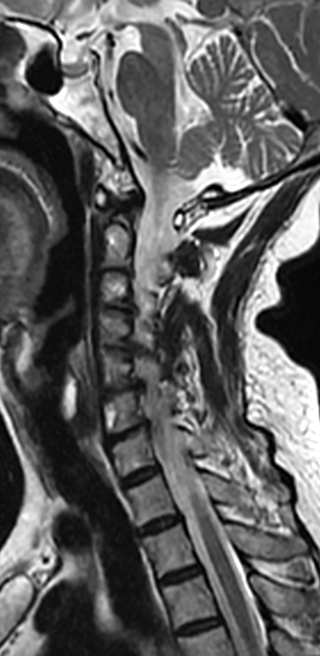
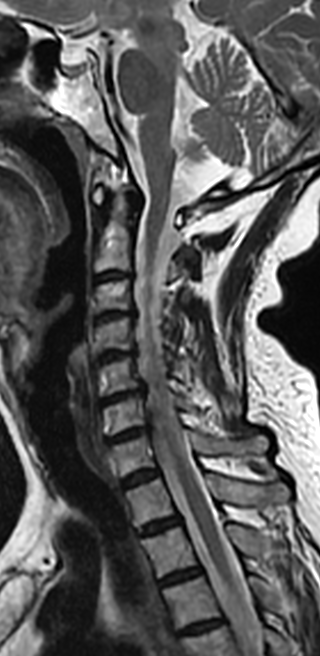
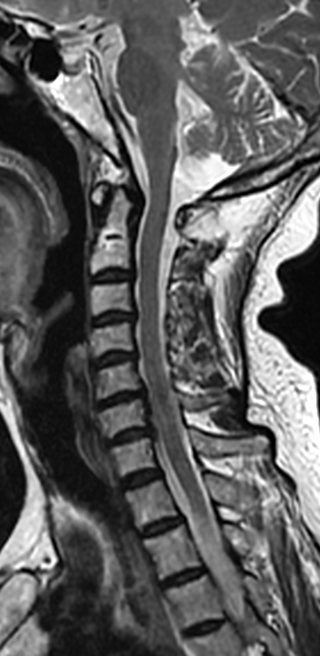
Images 1 to 3: sagittal T2 MRI.
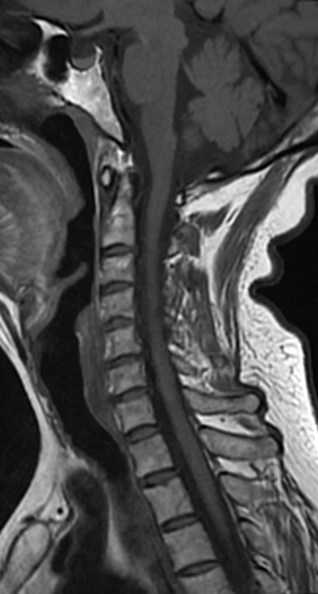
Image 4: T1-weighted MRI in the sagittal plane.
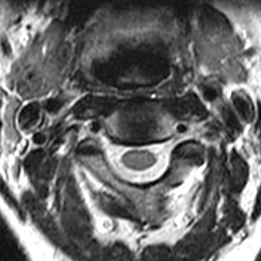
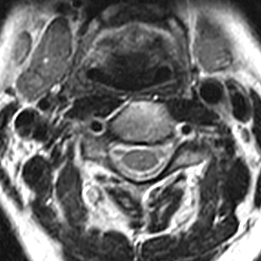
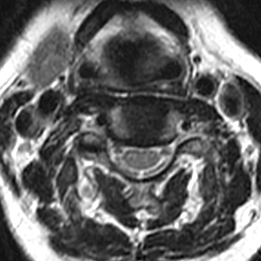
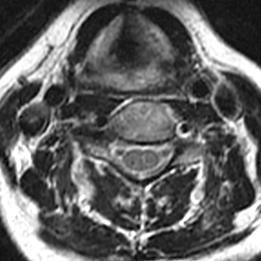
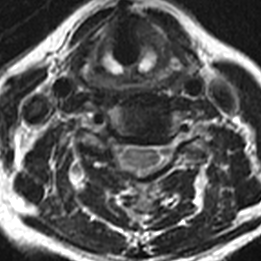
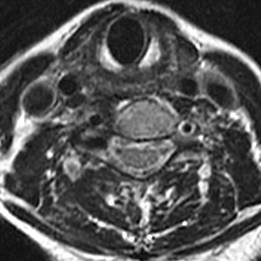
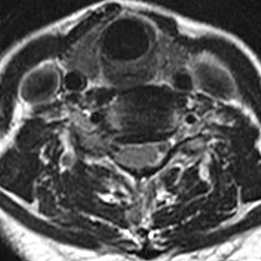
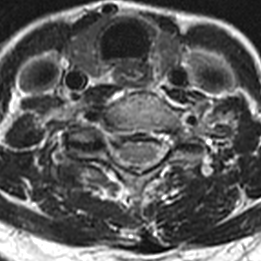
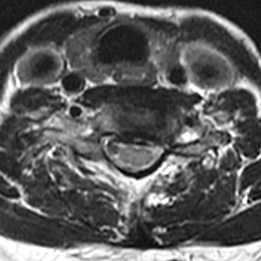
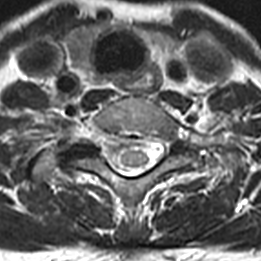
Images 5 to 14: T2-weighted MRI in the axial plane.
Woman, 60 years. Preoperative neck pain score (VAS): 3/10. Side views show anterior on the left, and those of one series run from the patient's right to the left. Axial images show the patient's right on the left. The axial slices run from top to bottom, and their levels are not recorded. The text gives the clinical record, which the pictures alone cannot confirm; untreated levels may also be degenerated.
- Clinical diagnosis: cervical spondylosis.
- The treated levels are C5/C6 and C6/C7.